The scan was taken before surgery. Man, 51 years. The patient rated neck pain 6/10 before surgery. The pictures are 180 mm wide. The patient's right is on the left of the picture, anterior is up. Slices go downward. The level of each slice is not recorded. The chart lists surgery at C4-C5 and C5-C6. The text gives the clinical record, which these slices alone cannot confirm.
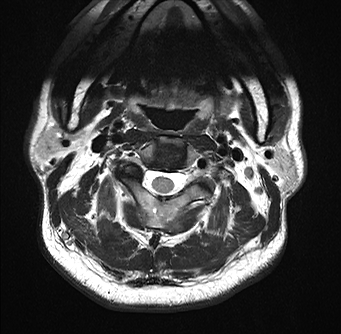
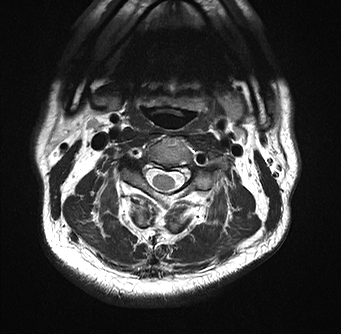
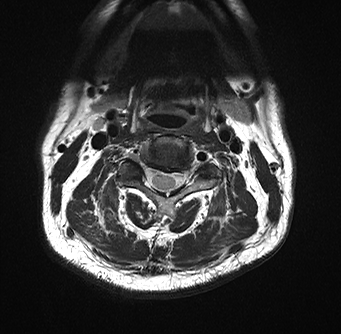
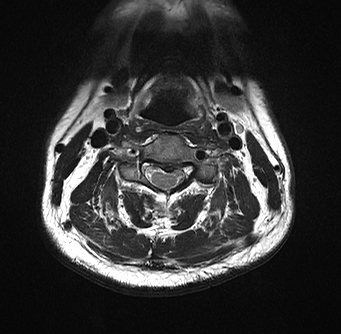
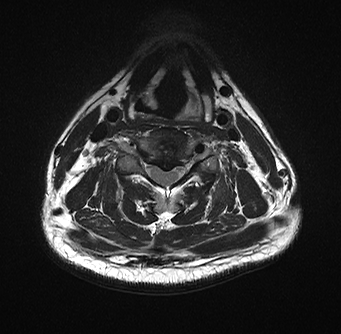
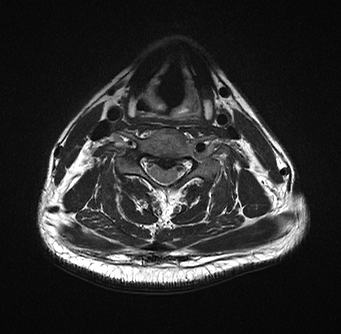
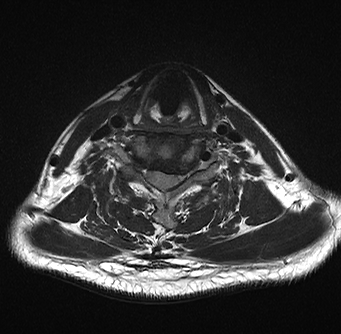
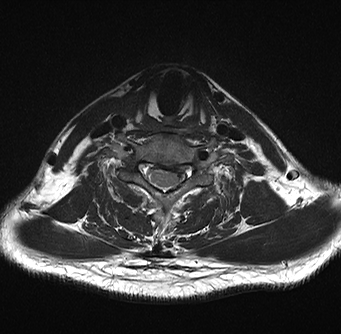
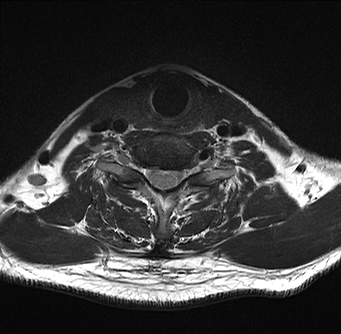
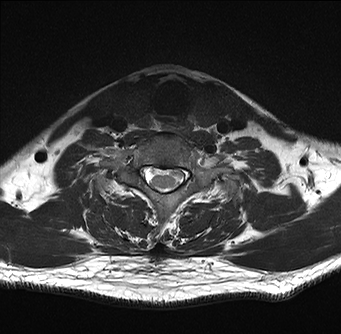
- Cervical spine, transverse T2 MRI.
- The clinical diagnosis was symptomatic cervical spondylosis.
- The patient went on to anterior cervical discectomy and fusion.